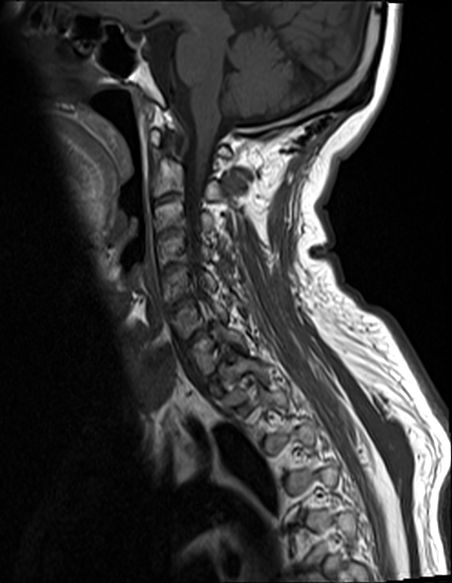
Image 1: sagittal T1-weighted MRI.
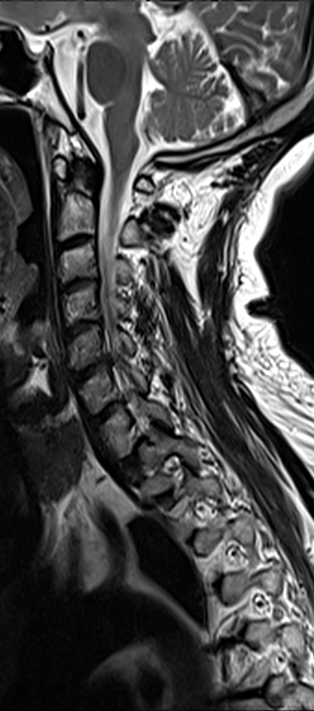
Image 2: sagittal T2-weighted MRI.
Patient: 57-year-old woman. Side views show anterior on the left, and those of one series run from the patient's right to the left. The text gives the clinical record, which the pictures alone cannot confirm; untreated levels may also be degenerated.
The patient has cervical spondylosis. Four disc levels were treated: C3-C4, C4-C5, C5-C6 and C6-C7. Treatment: anterior cervical discectomy and fusion (ACDF), C3-C4, C4-C5, C5-C6 and C6-C7.